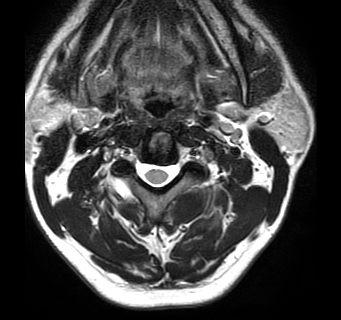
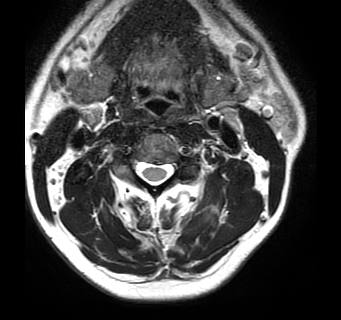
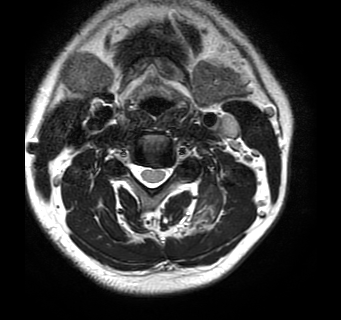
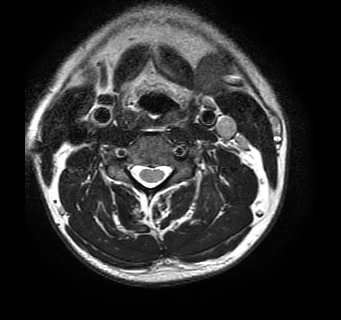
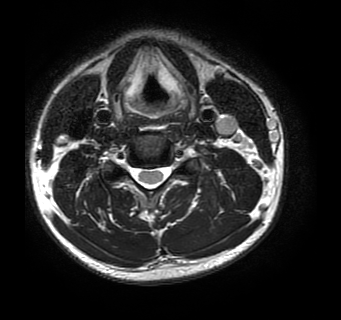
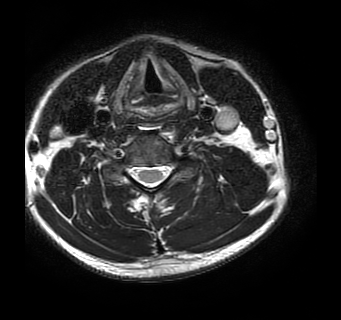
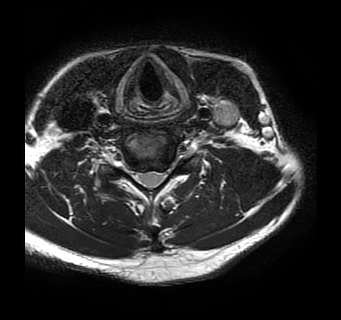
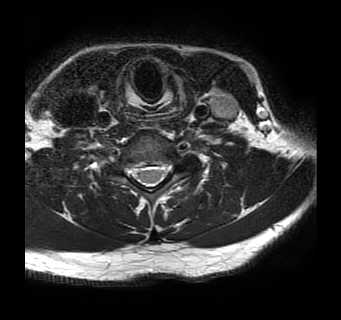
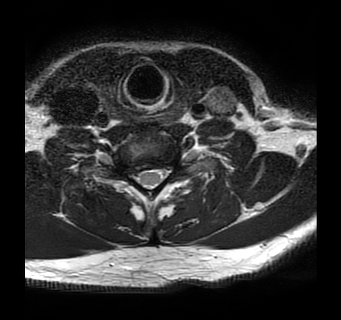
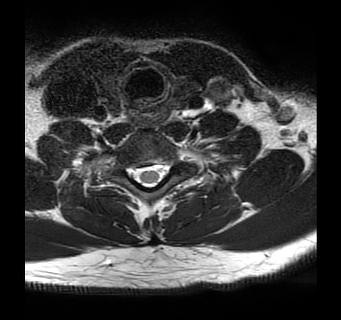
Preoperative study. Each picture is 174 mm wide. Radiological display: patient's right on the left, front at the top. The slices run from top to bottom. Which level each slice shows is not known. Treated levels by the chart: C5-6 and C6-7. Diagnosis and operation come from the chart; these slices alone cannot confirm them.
Study: Cervical spine, T2-weighted MRI in the axial plane.
Clinical diagnosis: cervical spondylosis. The patient went on to anterior cervical discectomy and fusion (ACDF).